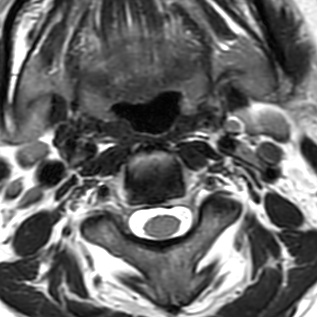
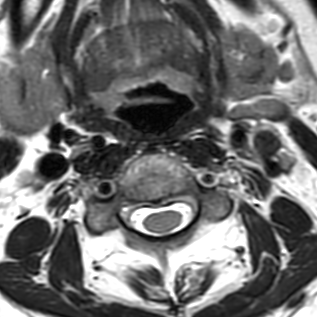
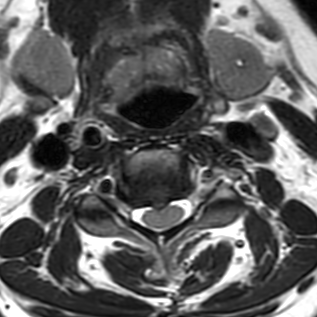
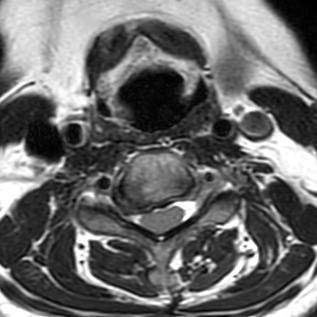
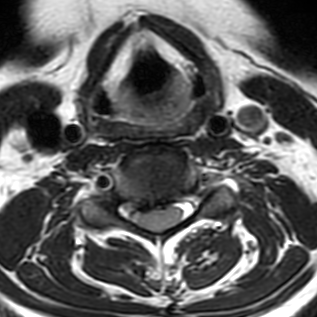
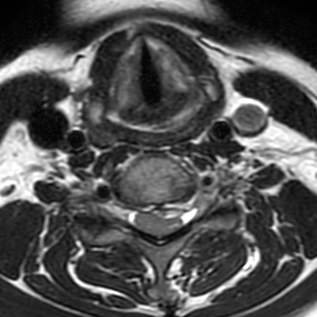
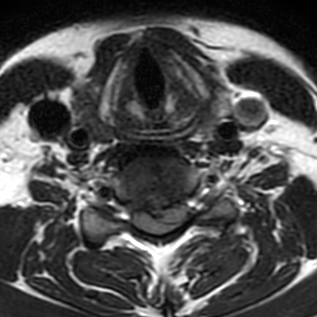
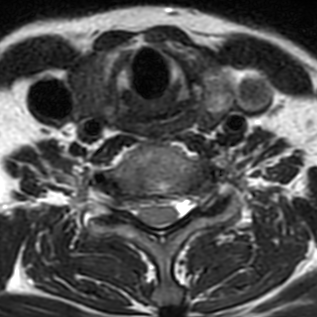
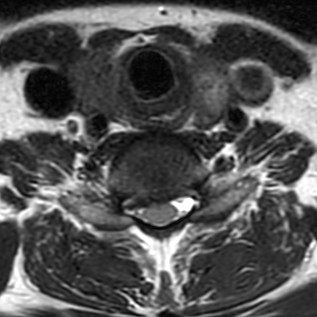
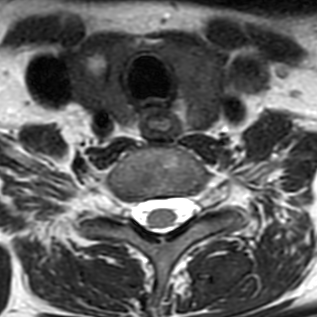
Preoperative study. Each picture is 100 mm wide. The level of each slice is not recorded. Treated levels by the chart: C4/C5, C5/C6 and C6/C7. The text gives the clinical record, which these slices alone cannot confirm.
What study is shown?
Cervical spine, axial T2-weighted MRI.
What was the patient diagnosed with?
Cervical spondylosis.
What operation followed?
Treatment: anterior cervical discectomy and fusion.